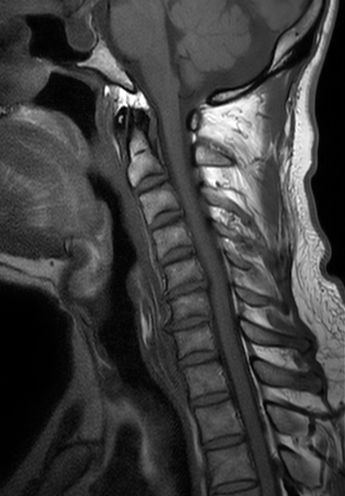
Image 1: T1-weighted MRI in the sagittal plane.
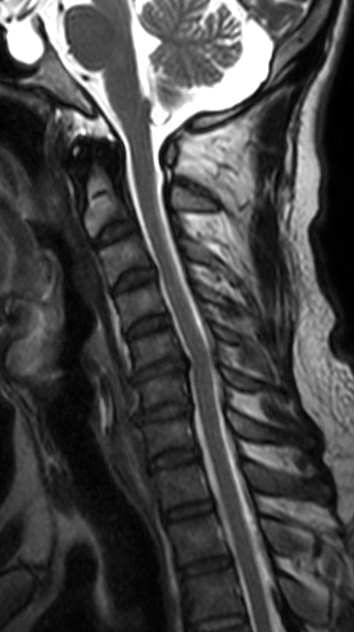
Image 2: sagittal T2 MRI.
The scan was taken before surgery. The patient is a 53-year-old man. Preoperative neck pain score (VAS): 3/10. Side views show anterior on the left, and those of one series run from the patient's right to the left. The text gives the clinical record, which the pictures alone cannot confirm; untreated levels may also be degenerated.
The patient has cervical spondylosis. Two disc levels were treated: C5/C6 and C6/C7. The patient went on to anterior cervical discectomy and fusion (ACDF) at C5/C6 and C6/C7.